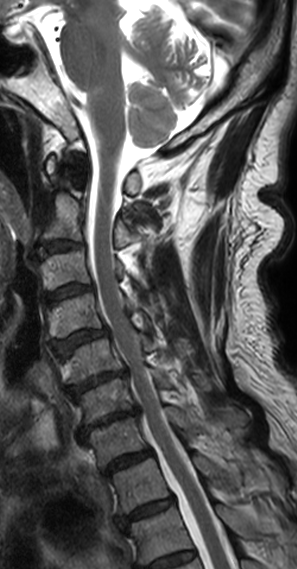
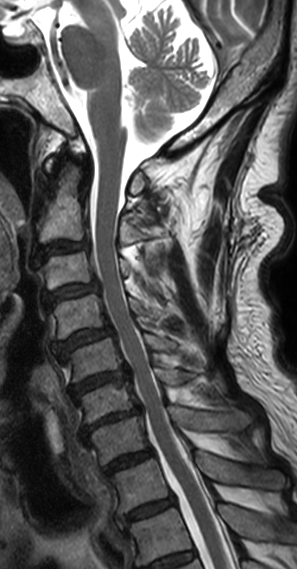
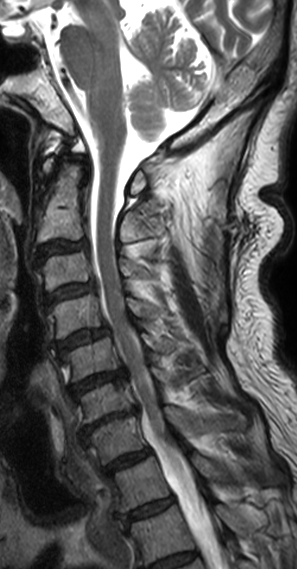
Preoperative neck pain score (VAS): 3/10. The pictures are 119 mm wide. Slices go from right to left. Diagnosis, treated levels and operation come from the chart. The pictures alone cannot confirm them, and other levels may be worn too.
- This is a sagittal T2-weighted MRI of the neck.
- Clinical diagnosis: symptomatic cervical spondylosis.
- Surgery treated C4-5, C5-6 and C6-7.
- Surgery was ACDF at C4-5, C5-6 and C6-7.